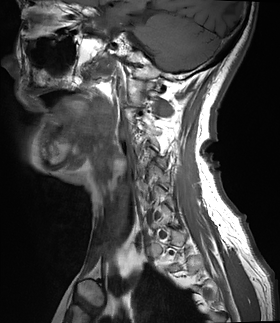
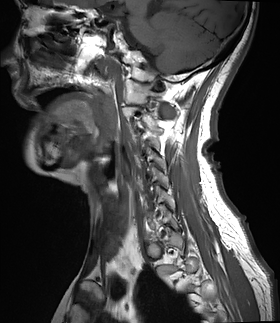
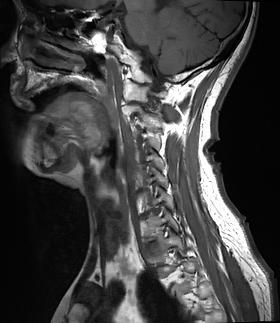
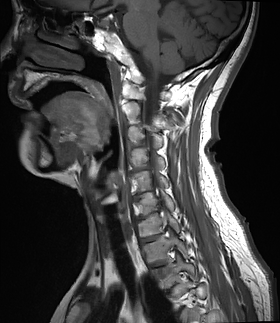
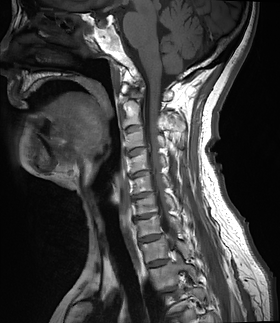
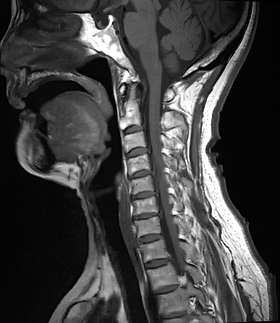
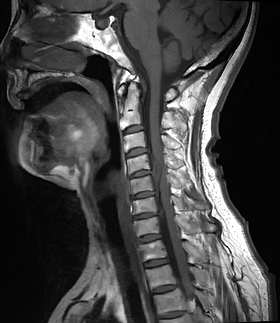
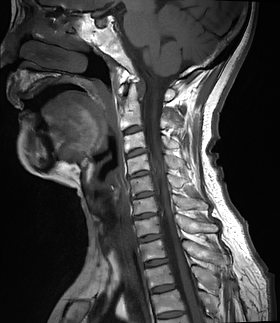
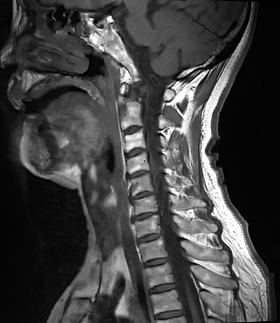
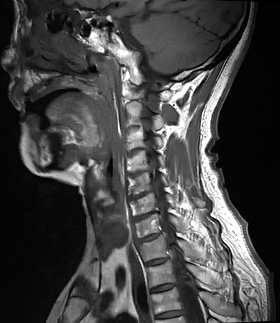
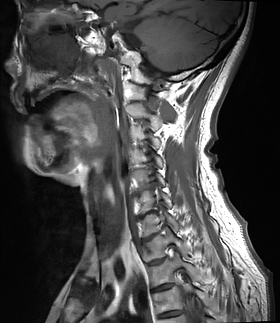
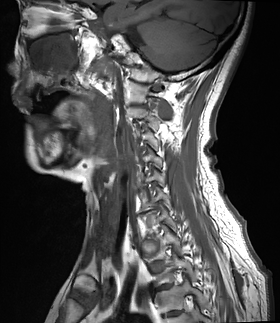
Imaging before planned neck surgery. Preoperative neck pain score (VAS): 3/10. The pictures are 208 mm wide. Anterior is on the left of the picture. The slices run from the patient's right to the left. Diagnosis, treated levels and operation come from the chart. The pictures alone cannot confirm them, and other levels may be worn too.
- This is a T1-weighted MRI in the sagittal plane of the neck.
- Clinical diagnosis: symptomatic cervical spondylosis.
- The level chosen for surgery is C4/C5.
- Surgery was ACDF at C4/C5.